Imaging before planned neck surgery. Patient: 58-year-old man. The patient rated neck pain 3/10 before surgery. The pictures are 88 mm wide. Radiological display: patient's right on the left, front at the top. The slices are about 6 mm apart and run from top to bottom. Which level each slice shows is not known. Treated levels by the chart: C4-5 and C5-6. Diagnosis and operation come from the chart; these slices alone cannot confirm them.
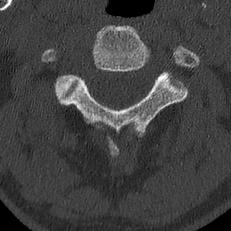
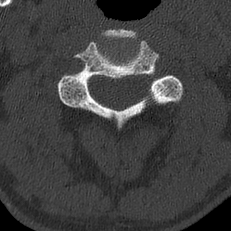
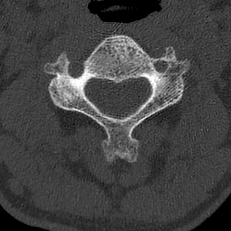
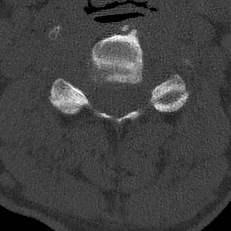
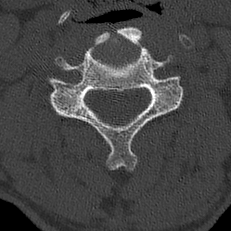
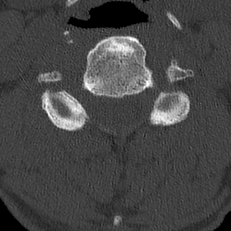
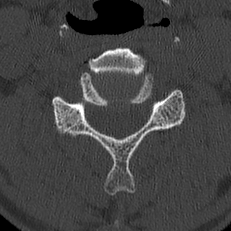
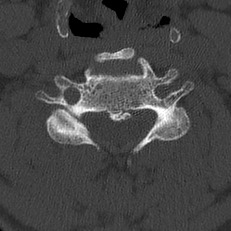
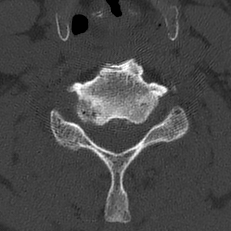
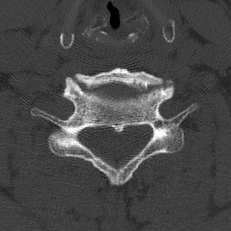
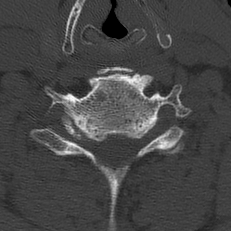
Study: Cervical spine, axial CT in a bone window.
Diagnosis: symptomatic cervical spondylosis. The patient went on to anterior corpectomy and fusion.